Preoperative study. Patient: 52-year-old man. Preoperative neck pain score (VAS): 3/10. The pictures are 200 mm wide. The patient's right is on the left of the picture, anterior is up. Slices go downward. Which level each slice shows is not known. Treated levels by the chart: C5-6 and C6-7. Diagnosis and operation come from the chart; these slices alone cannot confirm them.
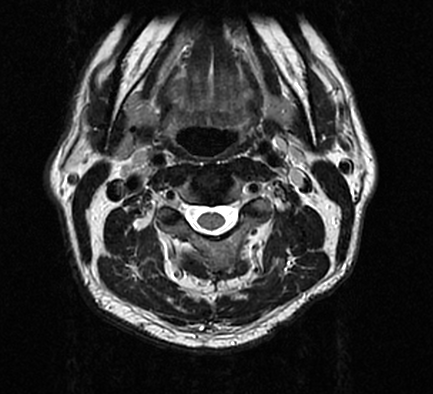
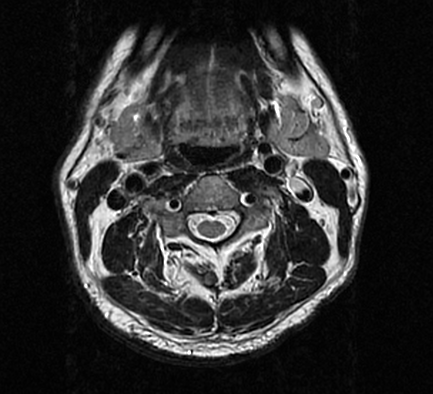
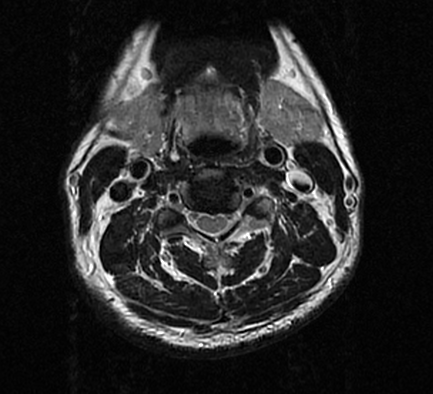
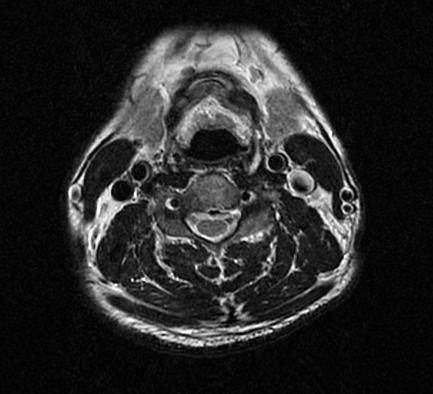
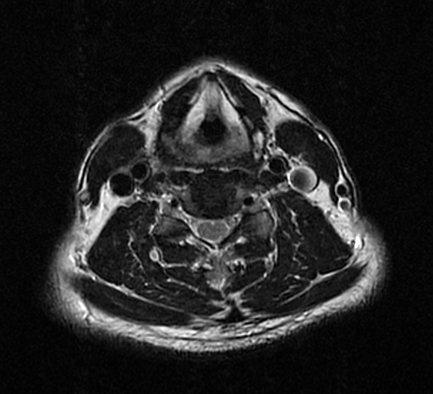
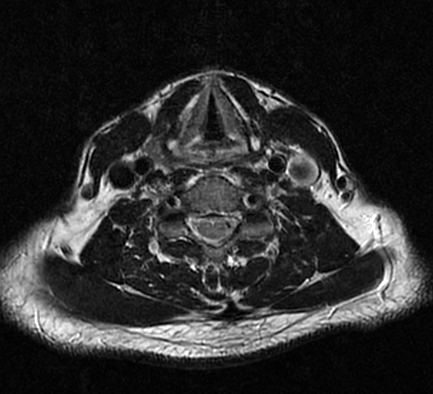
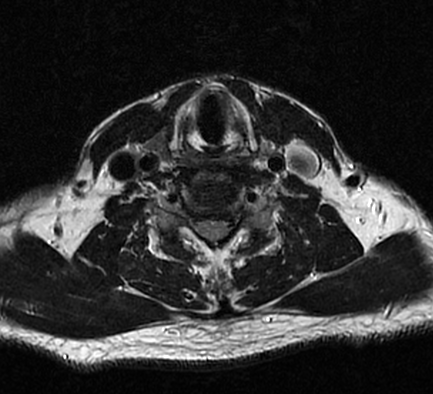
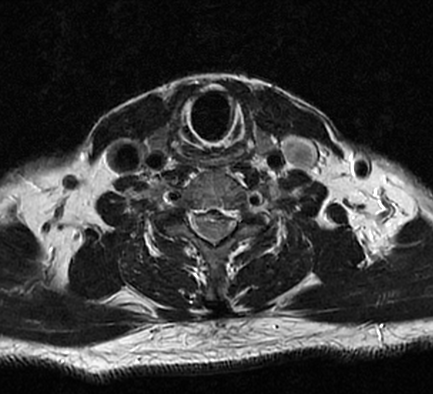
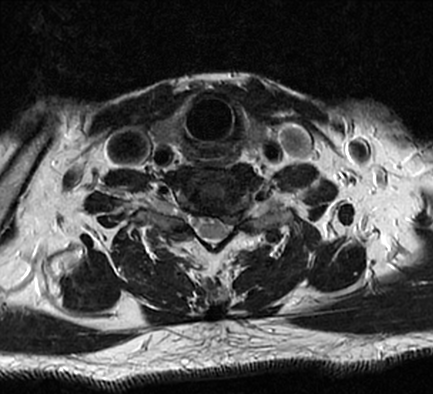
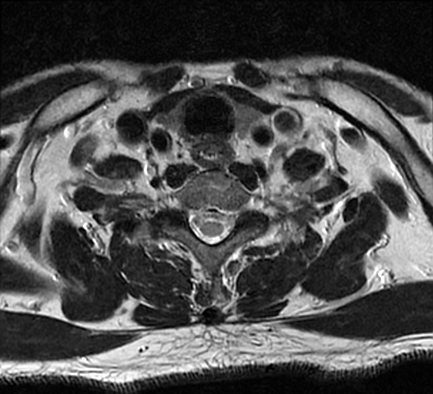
- This is a transverse T2 MRI of the neck.
- Clinical diagnosis: spondylosis of the cervical spine.